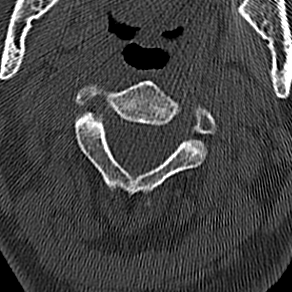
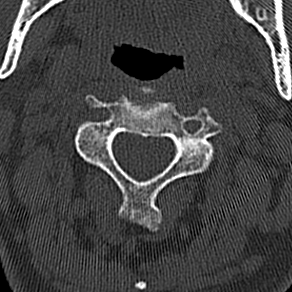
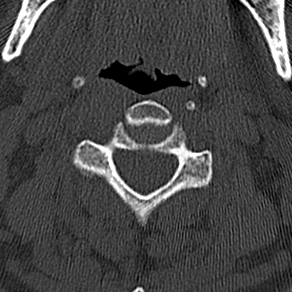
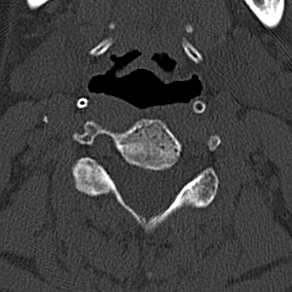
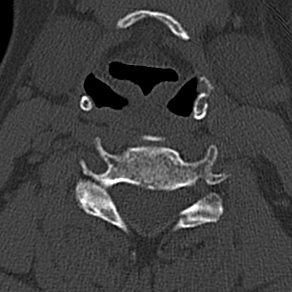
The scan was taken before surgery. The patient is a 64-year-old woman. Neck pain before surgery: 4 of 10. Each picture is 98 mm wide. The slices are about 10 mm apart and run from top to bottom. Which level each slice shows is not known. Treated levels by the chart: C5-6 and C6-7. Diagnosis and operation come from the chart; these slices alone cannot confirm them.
- Axial CT of the cervical spine.
- Diagnosis: spondylosis of the cervical spine.
- Surgery was anterior discectomy and fusion.